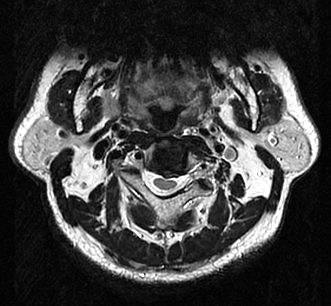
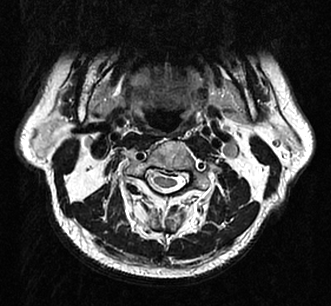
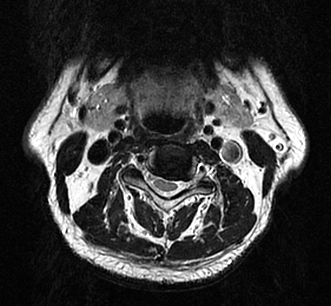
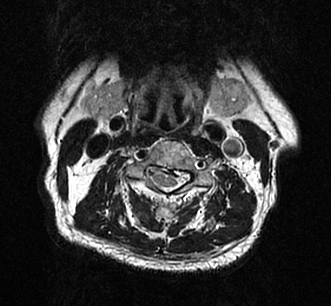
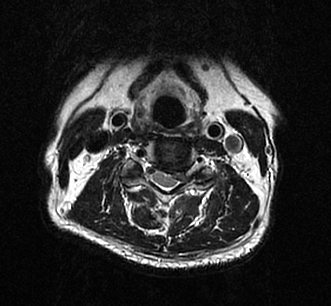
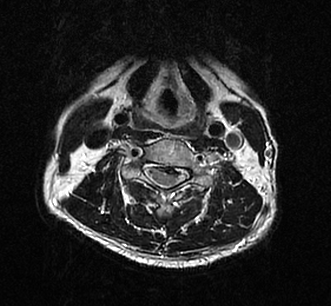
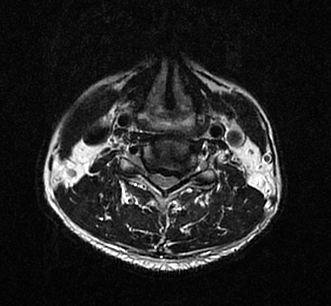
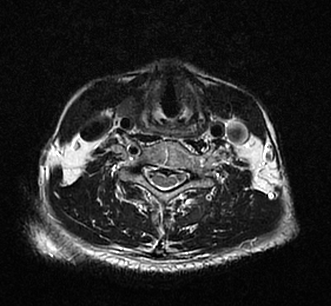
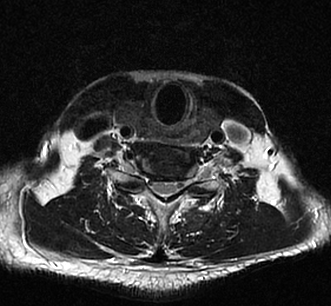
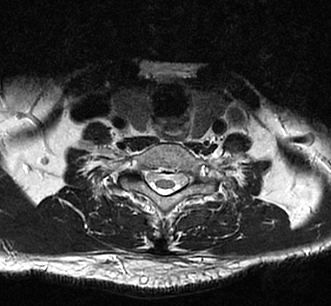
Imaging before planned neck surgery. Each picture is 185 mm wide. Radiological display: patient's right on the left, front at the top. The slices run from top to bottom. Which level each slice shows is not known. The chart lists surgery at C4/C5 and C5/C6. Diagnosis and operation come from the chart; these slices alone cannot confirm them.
Study: This is an axial T2-weighted MRI of the neck.
The patient has cervical spondylosis. Surgery was anterior cervical discectomy and fusion (ACDF).